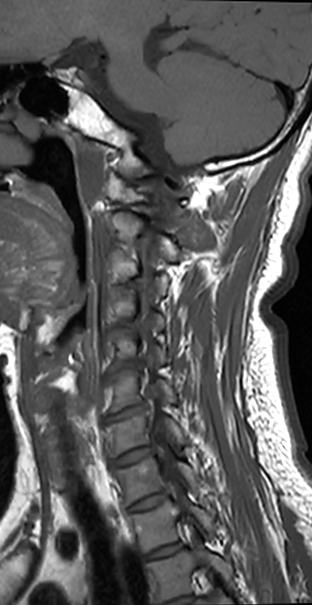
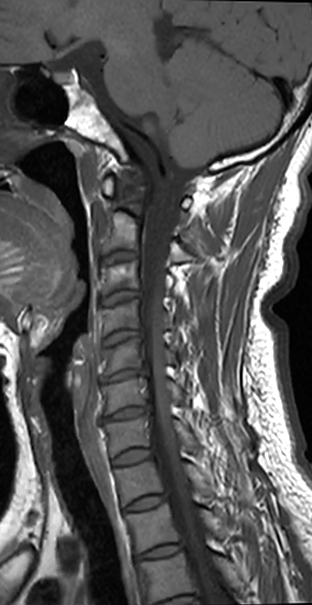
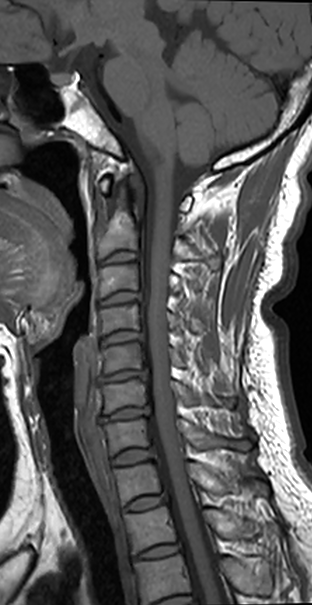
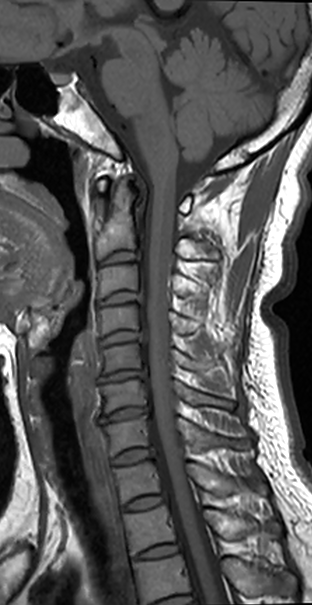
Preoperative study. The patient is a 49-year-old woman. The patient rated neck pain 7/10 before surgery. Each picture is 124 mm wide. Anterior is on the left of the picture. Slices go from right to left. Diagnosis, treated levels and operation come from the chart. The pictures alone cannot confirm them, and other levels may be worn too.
Sagittal T1 MRI of the cervical spine. The patient has spondylosis of the cervical spine. The levels chosen for surgery are C4-C5, C5-C6 and C6-C7. Surgery was anterior cervical discectomy and fusion at C4-C5, C5-C6 and C6-C7.